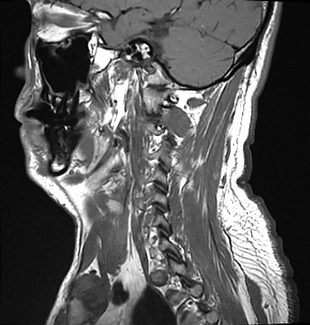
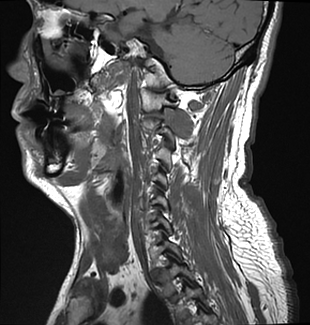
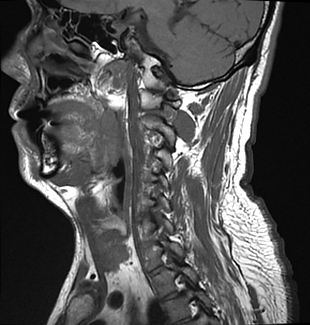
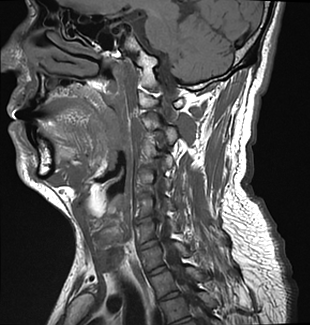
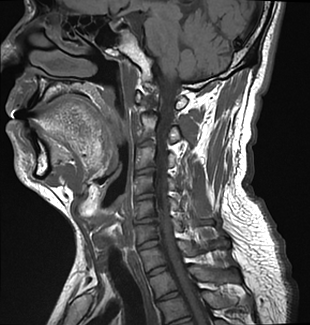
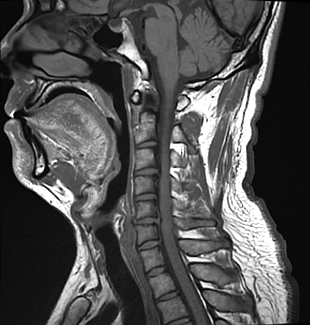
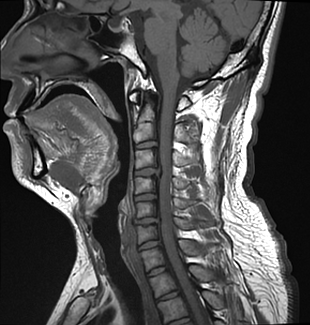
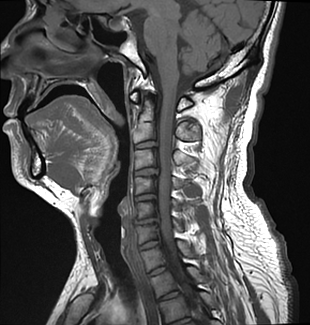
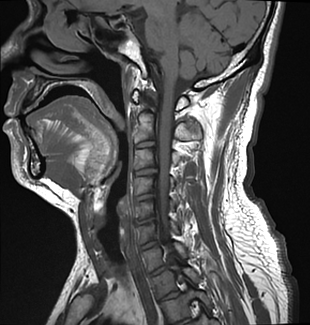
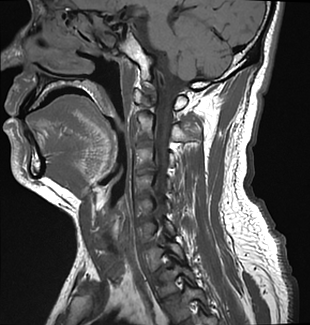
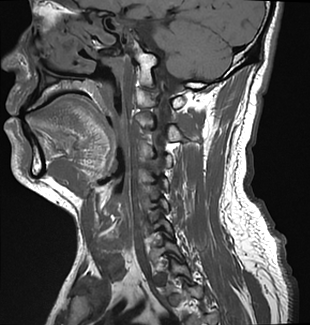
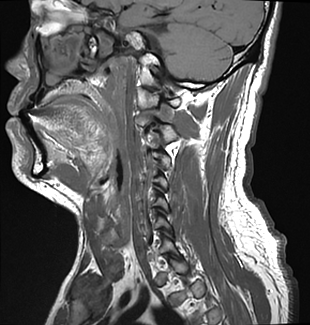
Images 1 to 12: sagittal T1-weighted MRI.
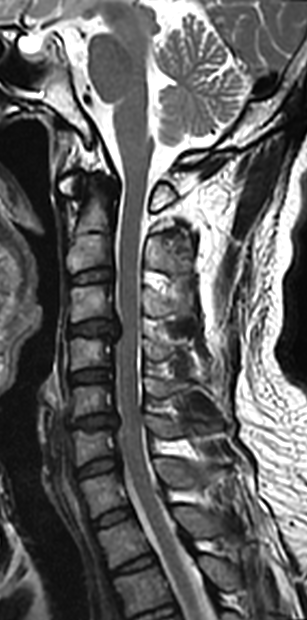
Image 13: T2-weighted MRI in the sagittal plane.
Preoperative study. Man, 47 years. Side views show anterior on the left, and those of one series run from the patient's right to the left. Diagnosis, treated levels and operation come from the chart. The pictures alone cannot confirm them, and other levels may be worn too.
Diagnosis: symptomatic cervical spondylosis. Surgery treated C3-4 and C5-6. Surgery was anterior discectomy and fusion at C3-4 and C5-6.